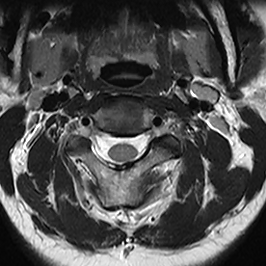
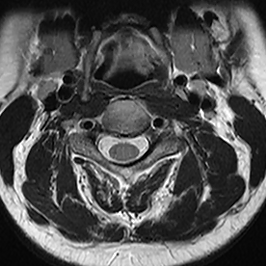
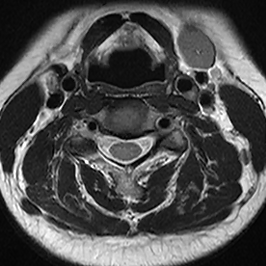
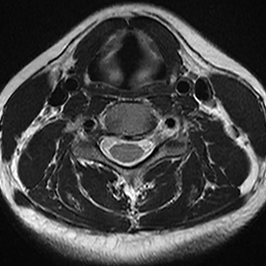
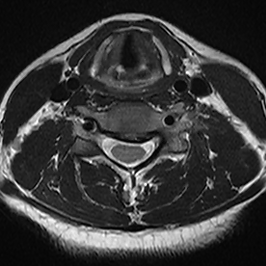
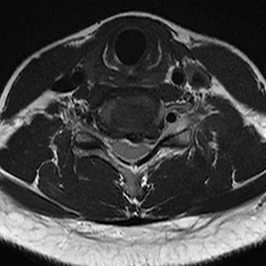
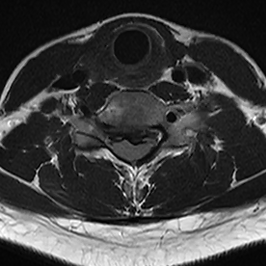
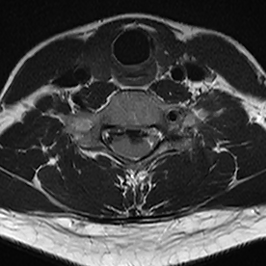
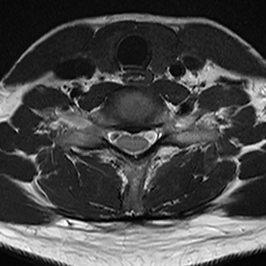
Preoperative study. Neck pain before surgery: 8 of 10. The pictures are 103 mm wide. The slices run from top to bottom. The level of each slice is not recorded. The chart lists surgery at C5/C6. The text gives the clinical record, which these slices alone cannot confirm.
This is an axial T2-weighted MRI of the neck. The clinical diagnosis was spondylosis of the cervical spine. Treatment: anterior discectomy and fusion.